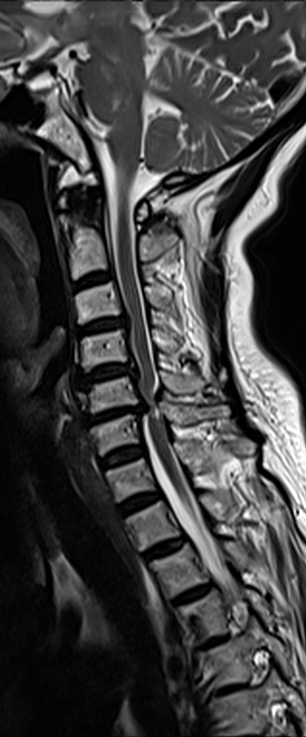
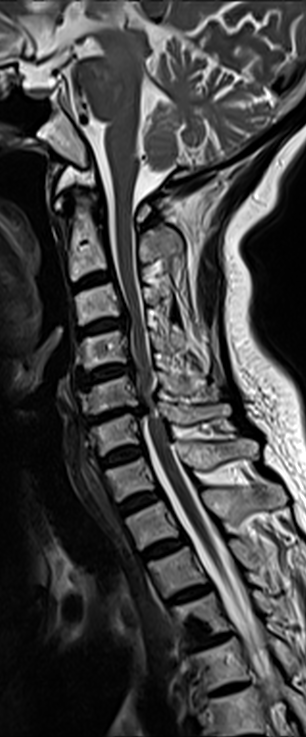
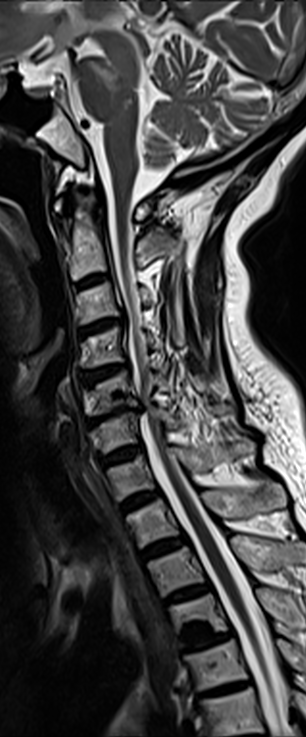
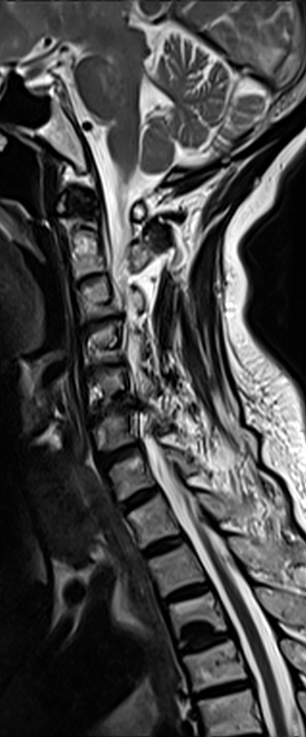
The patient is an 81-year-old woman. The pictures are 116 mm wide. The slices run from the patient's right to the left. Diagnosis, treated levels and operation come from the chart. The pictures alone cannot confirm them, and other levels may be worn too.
Study: This is a T2-weighted MRI in the sagittal plane of the neck.
The clinical diagnosis was cervical spondylosis. The treated level is C5/C6.